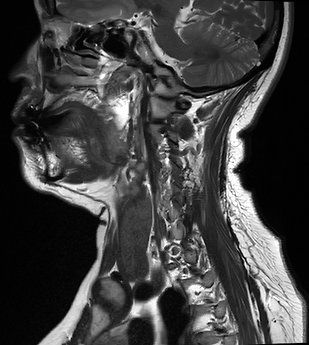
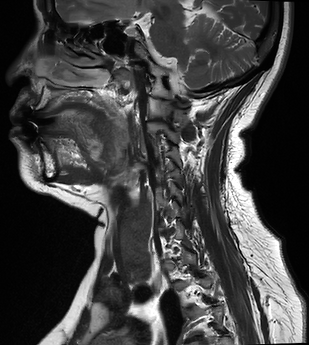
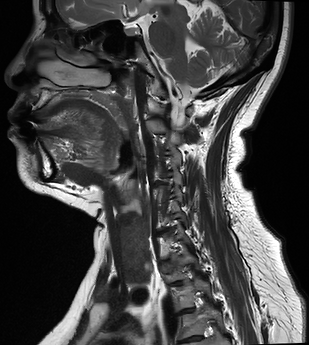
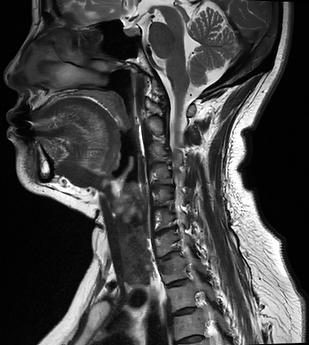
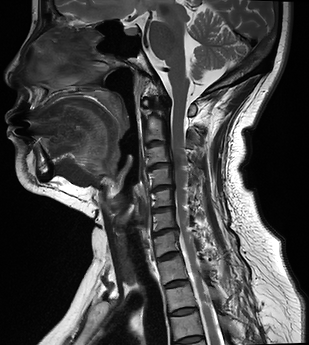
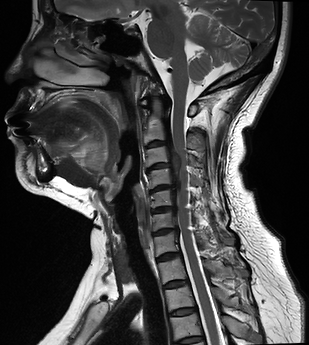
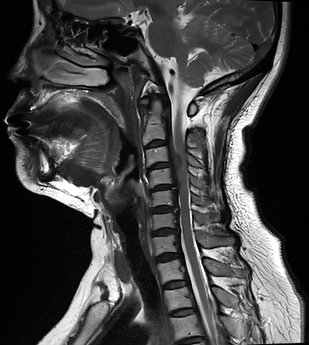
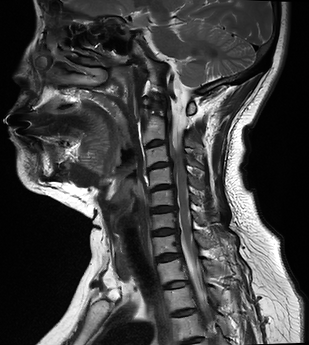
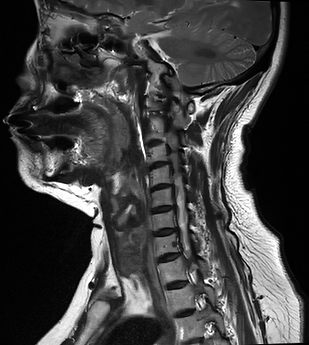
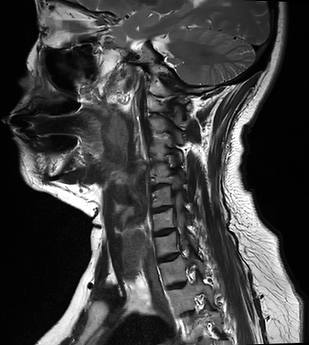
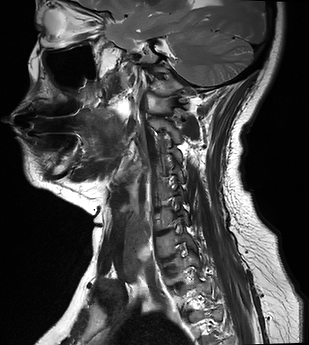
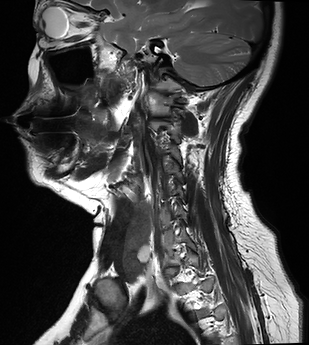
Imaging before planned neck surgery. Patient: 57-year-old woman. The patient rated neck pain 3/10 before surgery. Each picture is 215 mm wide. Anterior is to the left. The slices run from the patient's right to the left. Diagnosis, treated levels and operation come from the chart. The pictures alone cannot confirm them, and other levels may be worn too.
- T2-weighted MRI in the sagittal plane of the cervical spine.
- Diagnosis: spondylosis of the cervical spine.
- One disc level was treated: C4-5.
- The patient went on to anterior corpectomy and fusion.